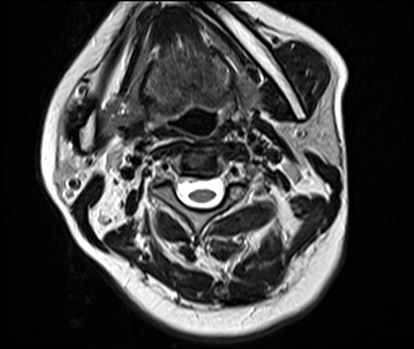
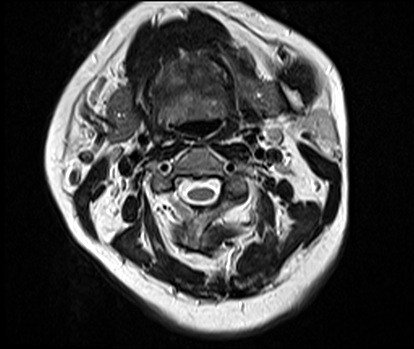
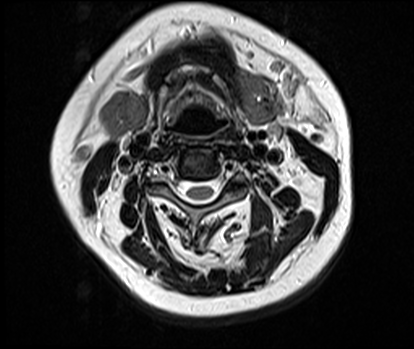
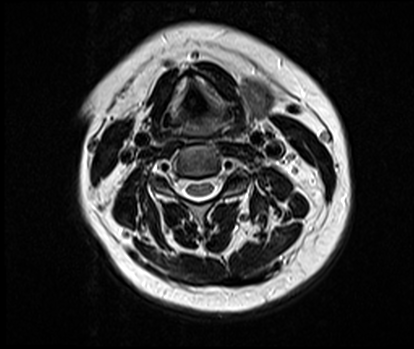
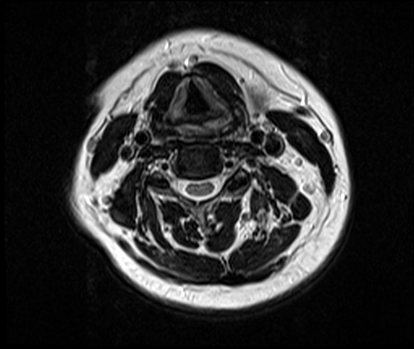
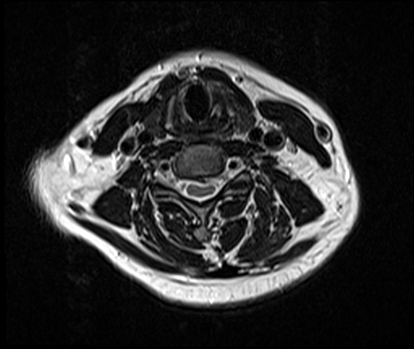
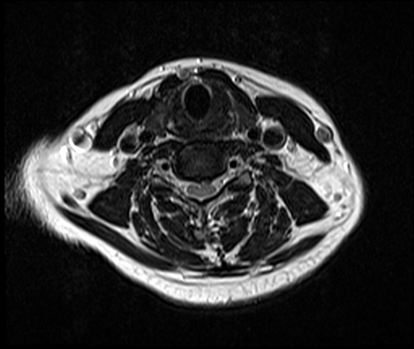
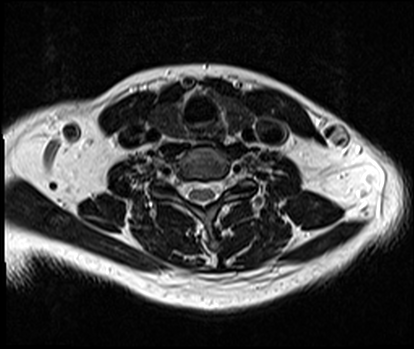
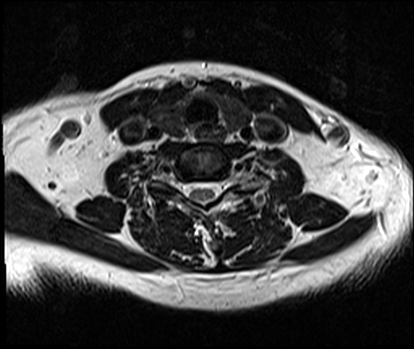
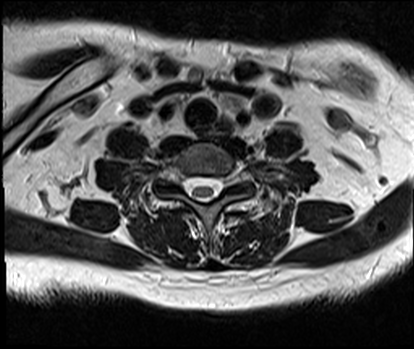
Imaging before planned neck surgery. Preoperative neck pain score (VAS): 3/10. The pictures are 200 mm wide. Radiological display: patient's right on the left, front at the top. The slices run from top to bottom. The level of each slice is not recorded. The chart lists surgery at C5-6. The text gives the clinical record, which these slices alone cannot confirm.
- This is a transverse T2 MRI of the neck.
- Clinical diagnosis: spondylosis of the cervical spine.
- The patient went on to anterior cervical discectomy and fusion (ACDF).